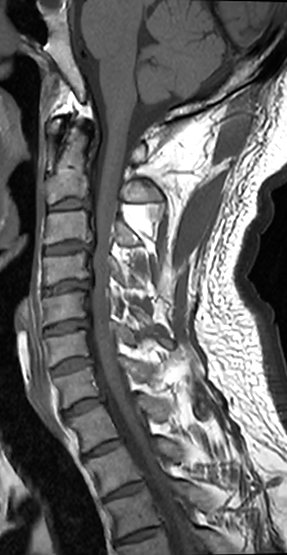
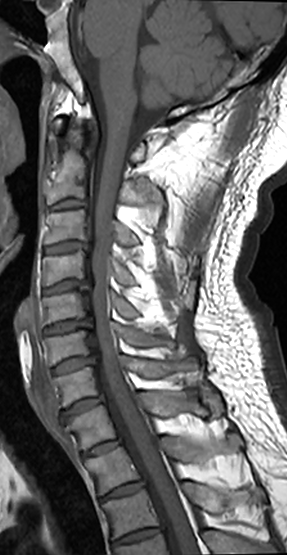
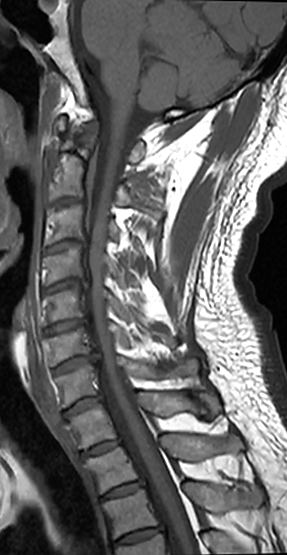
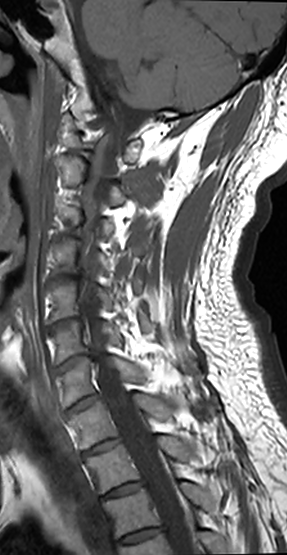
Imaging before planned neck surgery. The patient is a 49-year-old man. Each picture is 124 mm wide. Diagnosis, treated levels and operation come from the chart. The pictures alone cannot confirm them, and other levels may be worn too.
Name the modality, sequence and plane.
Sagittal T1 MRI of the cervical spine.
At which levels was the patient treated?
C4/C5, C5/C6 and C6/C7.
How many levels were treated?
Three levels.
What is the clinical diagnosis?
Mixed cervical spondylotic myelopathy and radiculopathy.
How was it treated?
Treatment: anterior cervical corpectomy and fusion (ACCF), C4/C5, C5/C6 and C6/C7.